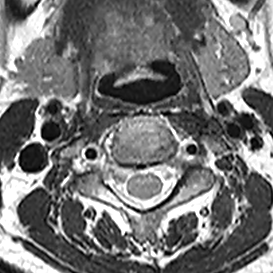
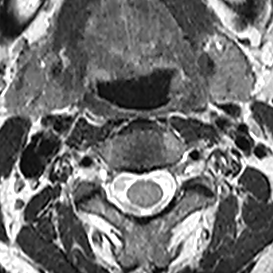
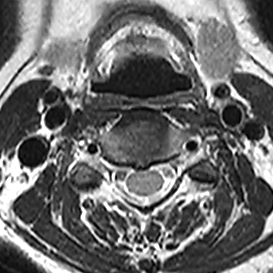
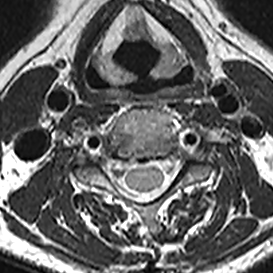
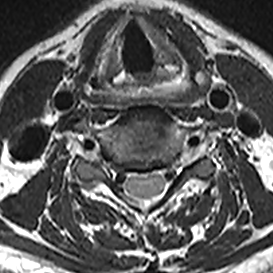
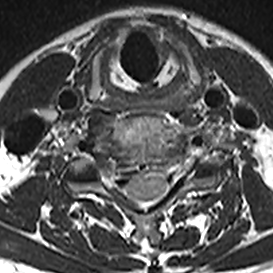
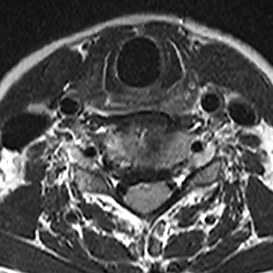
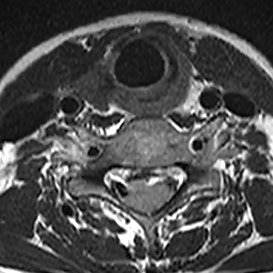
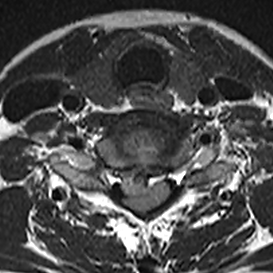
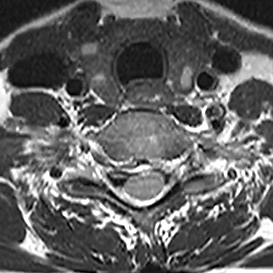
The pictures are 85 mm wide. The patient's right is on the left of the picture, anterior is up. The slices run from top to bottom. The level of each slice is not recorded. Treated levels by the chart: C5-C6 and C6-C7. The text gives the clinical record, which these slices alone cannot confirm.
Cervical spine, T2-weighted MRI in the axial plane. Diagnosis: symptomatic cervical spondylosis.